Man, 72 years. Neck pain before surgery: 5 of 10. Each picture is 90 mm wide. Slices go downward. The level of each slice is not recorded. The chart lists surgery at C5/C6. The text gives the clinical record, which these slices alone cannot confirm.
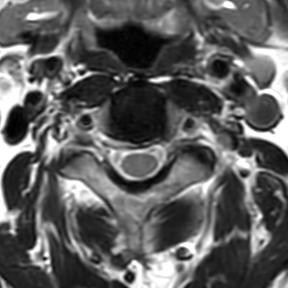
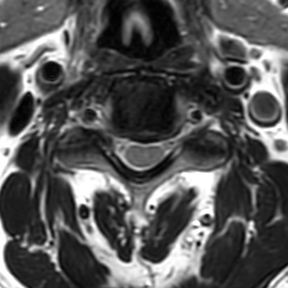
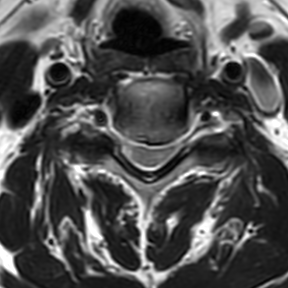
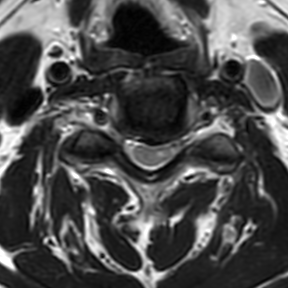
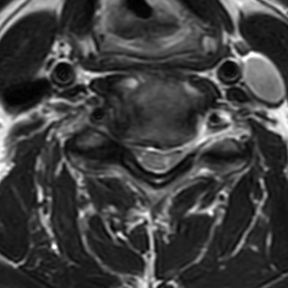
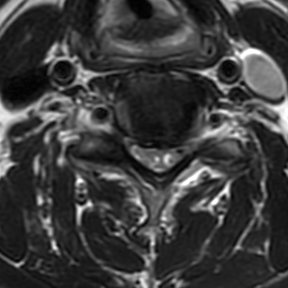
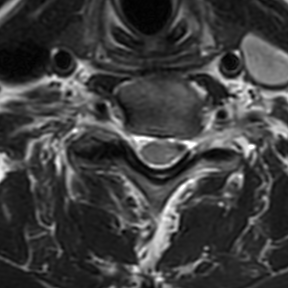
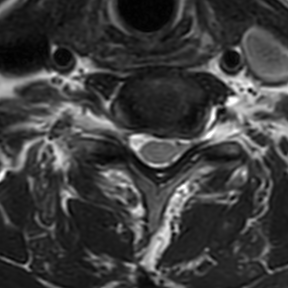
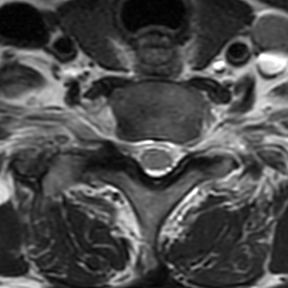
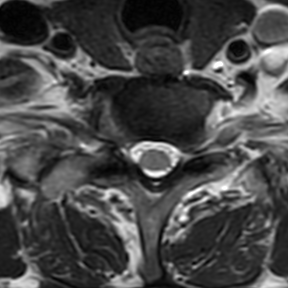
Cervical spine, axial T2-weighted MRI. The clinical diagnosis was cervical spondylosis. The patient went on to ACDF.